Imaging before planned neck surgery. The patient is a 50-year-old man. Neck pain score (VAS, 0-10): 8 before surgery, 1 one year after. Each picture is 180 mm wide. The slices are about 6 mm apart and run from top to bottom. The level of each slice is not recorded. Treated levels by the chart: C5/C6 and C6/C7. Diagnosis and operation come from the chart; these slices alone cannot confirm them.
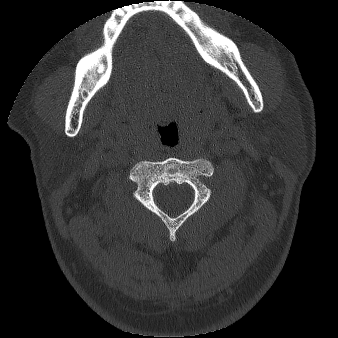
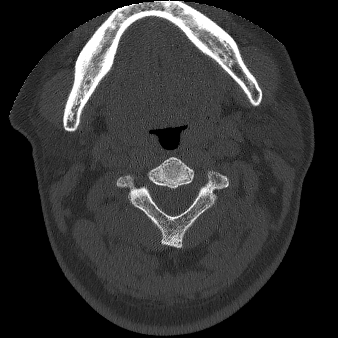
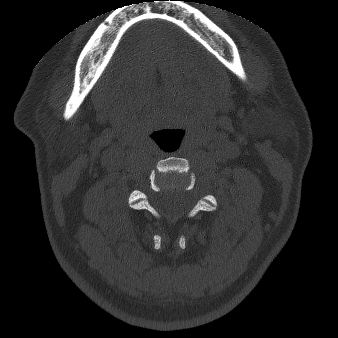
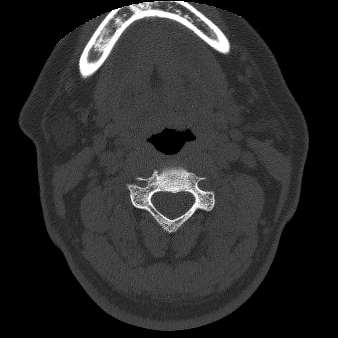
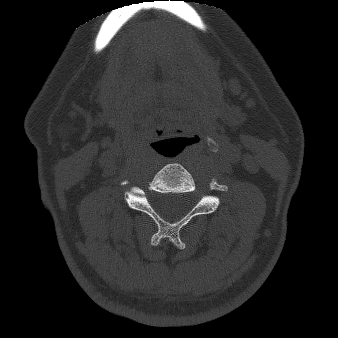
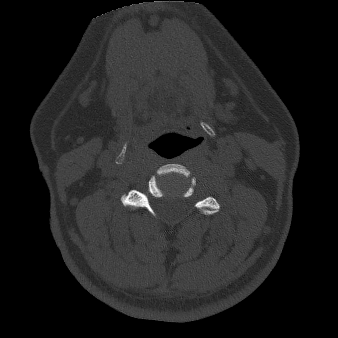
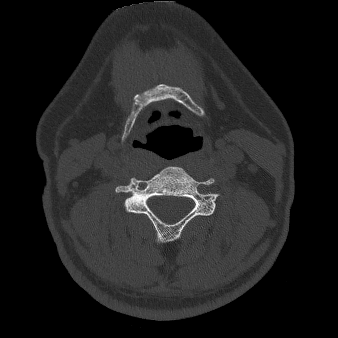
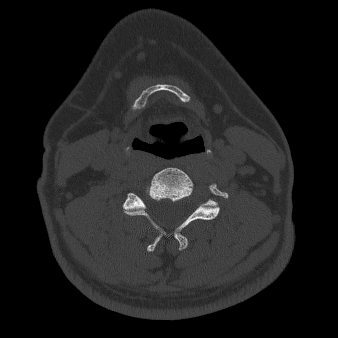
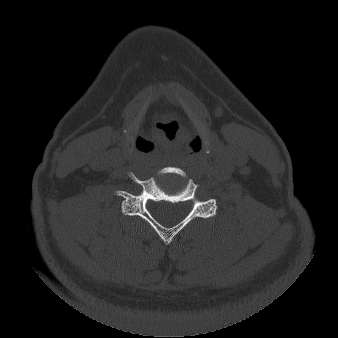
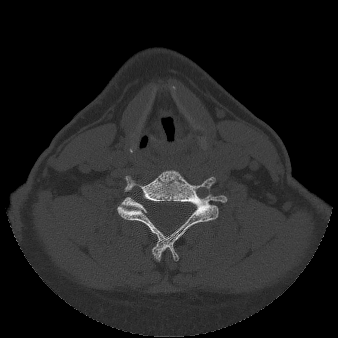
This is an axial CT of the neck. The patient has symptomatic cervical spondylosis. Treatment: anterior discectomy and fusion.